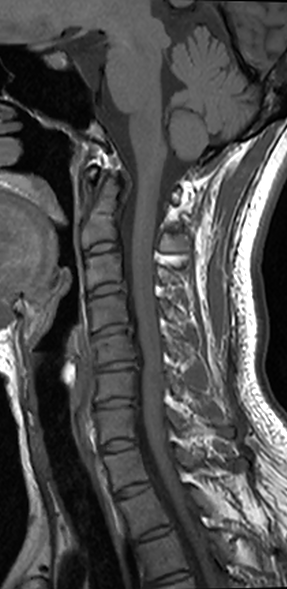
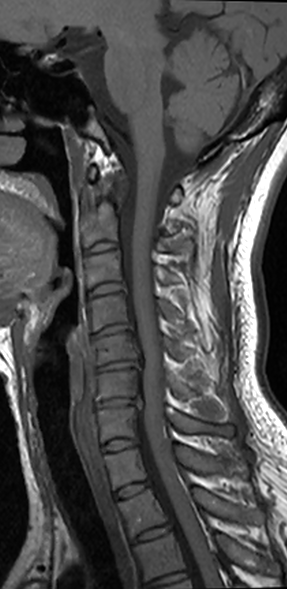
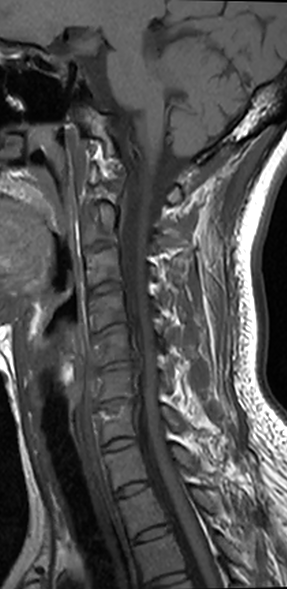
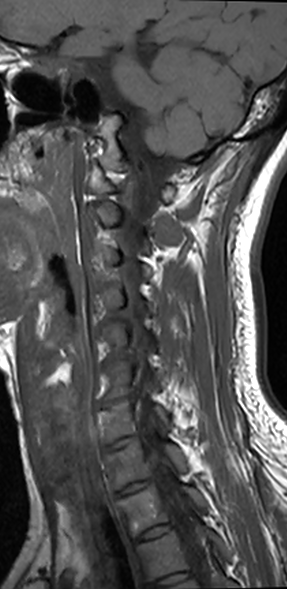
Images 1 to 4: sagittal T1 MRI.
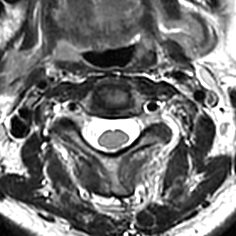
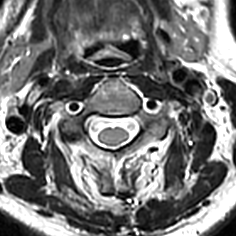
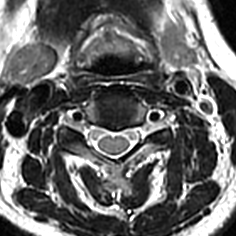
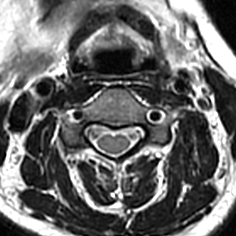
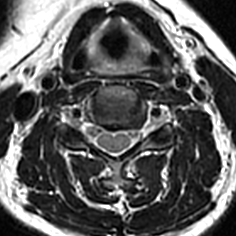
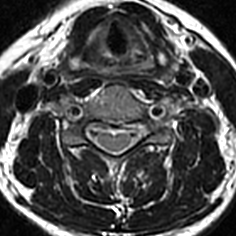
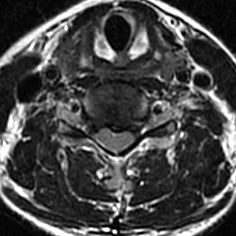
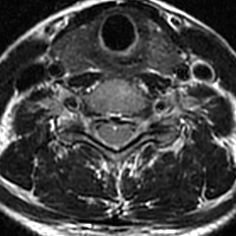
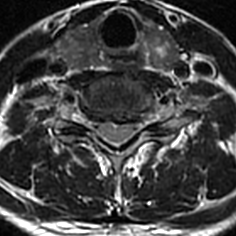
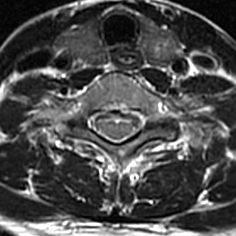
Images 5 to 14: axial T2-weighted MRI.
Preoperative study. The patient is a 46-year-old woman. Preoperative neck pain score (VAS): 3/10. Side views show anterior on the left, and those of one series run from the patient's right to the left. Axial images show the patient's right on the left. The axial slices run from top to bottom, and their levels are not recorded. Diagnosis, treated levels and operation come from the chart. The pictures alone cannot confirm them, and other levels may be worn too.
Clinical diagnosis: cervical spondylosis. Surgery treated C4/C5, C5/C6 and C6/C7. The patient went on to ACDF at C4/C5, C5/C6 and C6/C7.